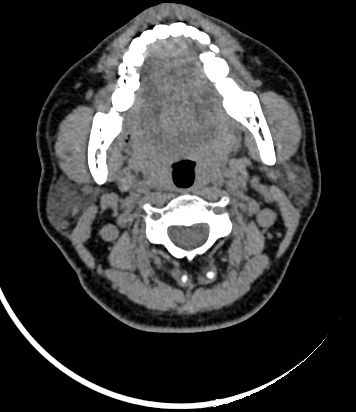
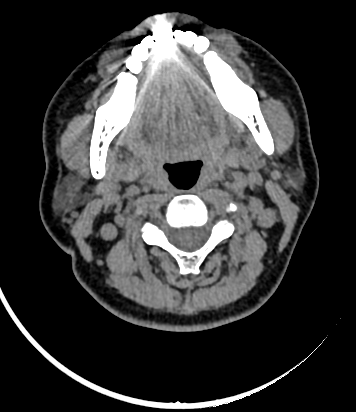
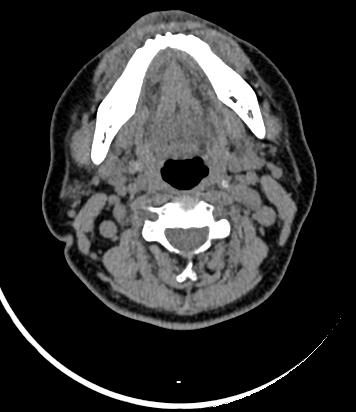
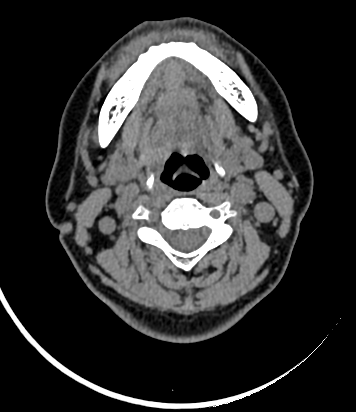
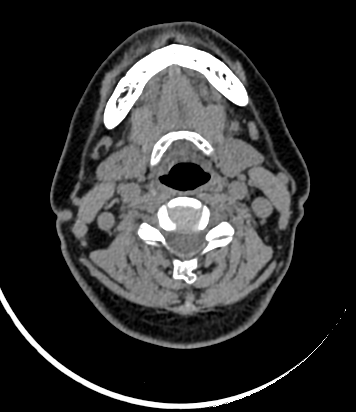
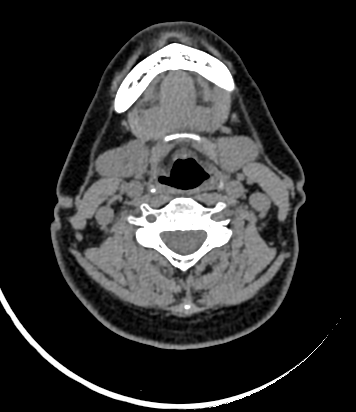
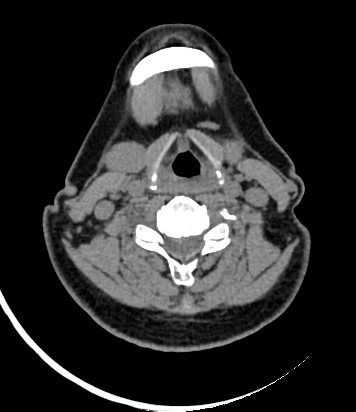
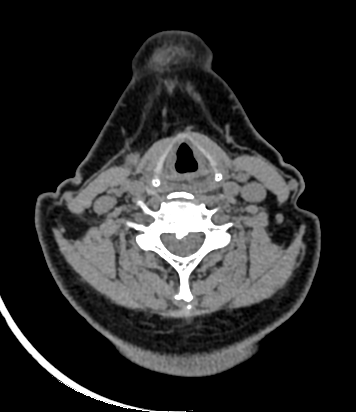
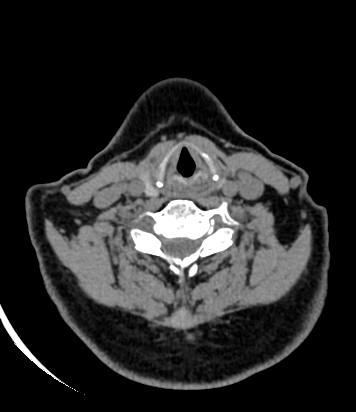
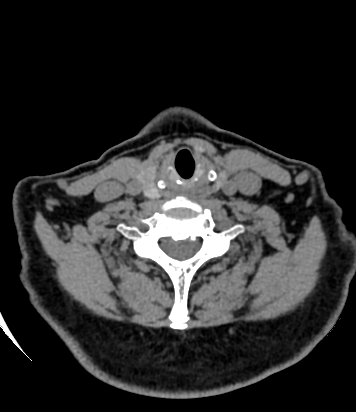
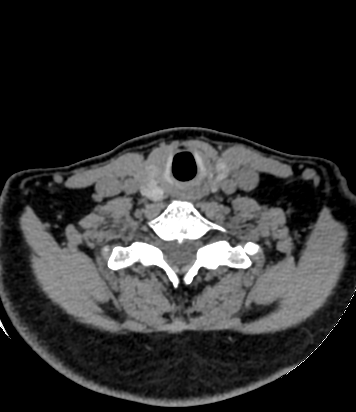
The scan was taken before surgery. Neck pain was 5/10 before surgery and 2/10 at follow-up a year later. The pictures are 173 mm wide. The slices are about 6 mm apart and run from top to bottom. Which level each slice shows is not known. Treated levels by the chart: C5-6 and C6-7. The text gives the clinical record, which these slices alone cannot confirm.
Study: This is an axial CT of the neck.
Clinical diagnosis: spondylosis of the cervical spine. Surgery was anterior discectomy and fusion.